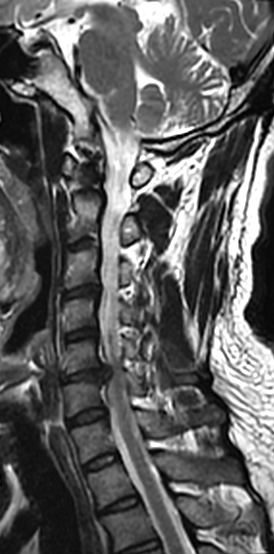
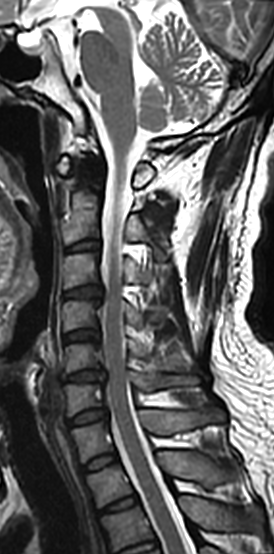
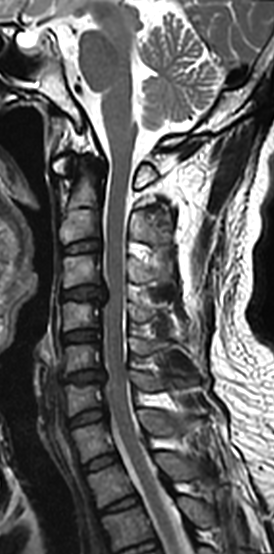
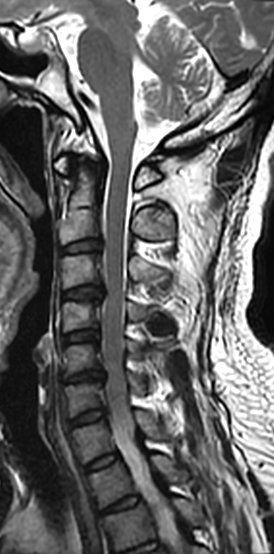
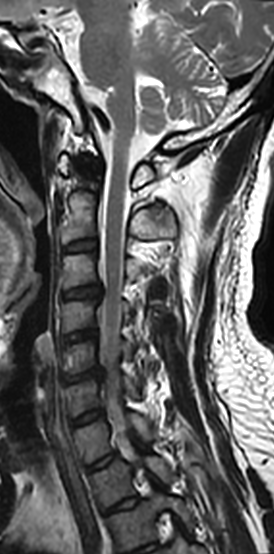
Images 1 to 5: sagittal T2-weighted MRI.
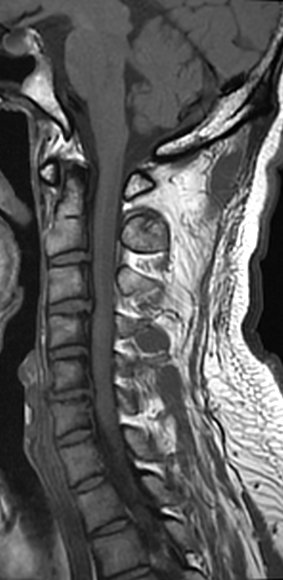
Image 6: sagittal T1 MRI.
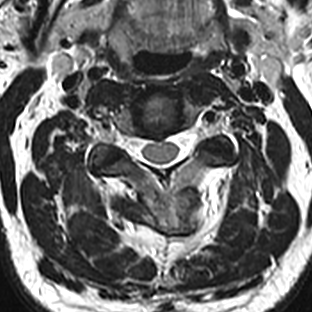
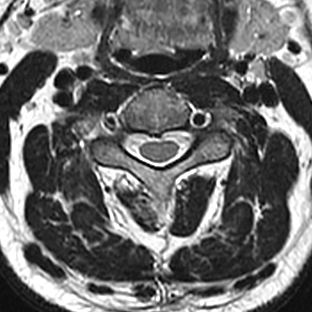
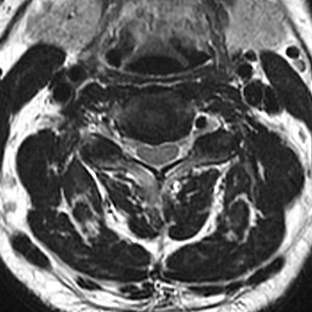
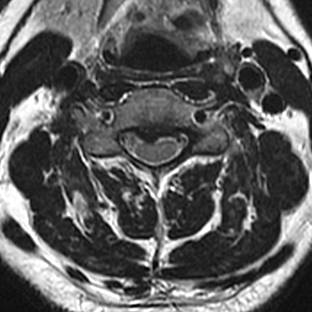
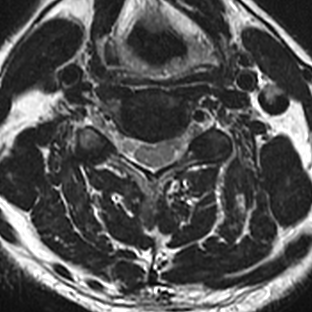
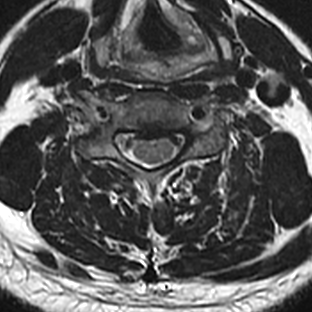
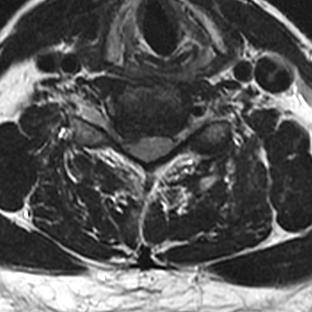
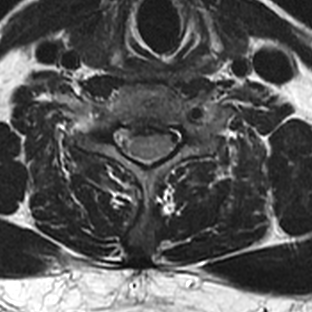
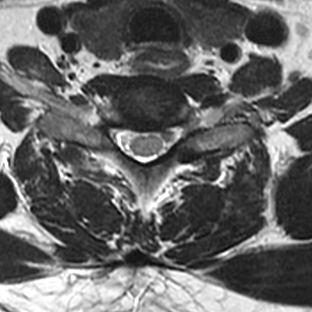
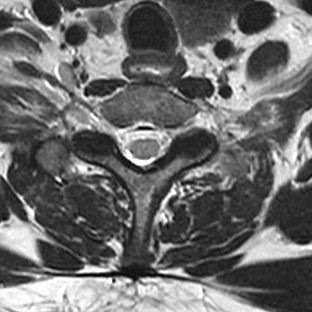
Images 7 to 16: transverse T2 MRI.
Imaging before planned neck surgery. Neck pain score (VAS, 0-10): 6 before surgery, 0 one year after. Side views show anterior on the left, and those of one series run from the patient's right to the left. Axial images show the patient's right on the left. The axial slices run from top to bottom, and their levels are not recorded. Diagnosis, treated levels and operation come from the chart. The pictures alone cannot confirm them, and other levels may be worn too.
{"study": "cervical spine", "clinical_diagnosis": "symptomatic cervical spondylosis", "levels": ["C3-4", "C5-6"], "operation": "anterior cervical discectomy and fusion"}